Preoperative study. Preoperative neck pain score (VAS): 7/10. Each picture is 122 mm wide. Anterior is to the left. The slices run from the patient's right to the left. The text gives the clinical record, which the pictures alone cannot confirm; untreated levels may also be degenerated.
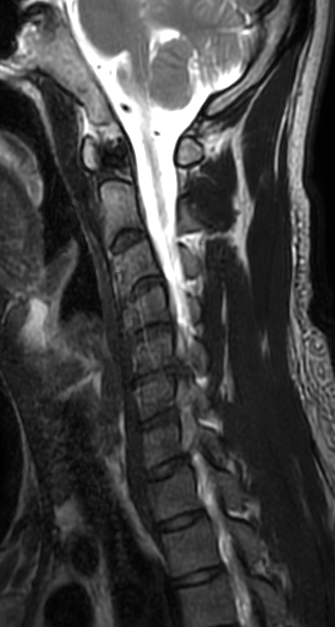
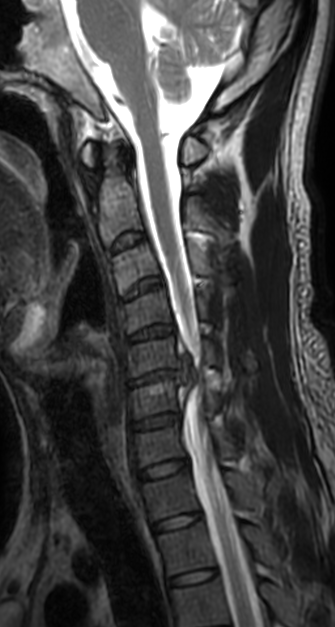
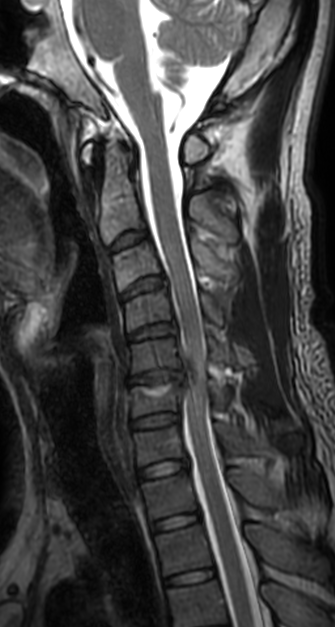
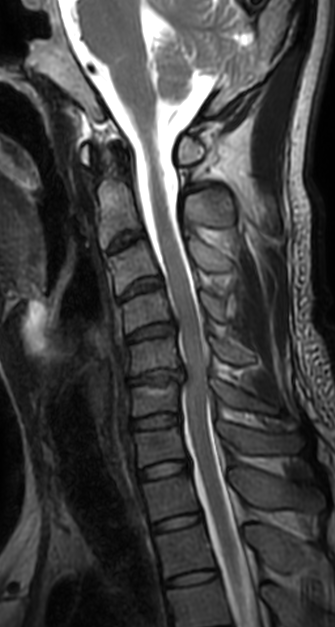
Study: Cervical spine, sagittal T2-weighted MRI.
The clinical diagnosis was mixed cervical spondylotic myelopathy and radiculopathy. One disc level was treated: C5/C6. The patient went on to ACDF at C5/C6.